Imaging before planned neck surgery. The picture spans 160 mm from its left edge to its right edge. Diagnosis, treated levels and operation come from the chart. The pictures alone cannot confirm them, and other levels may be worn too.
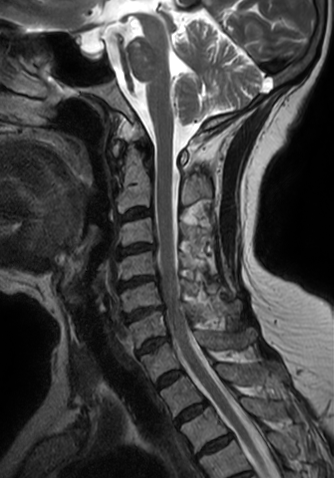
{"study": "sagittal T2 MRI", "clinical_diagnosis": "spondylosis of the cervical spine", "levels": ["C5-6"], "operation": "anterior cervical discectomy and fusion"}